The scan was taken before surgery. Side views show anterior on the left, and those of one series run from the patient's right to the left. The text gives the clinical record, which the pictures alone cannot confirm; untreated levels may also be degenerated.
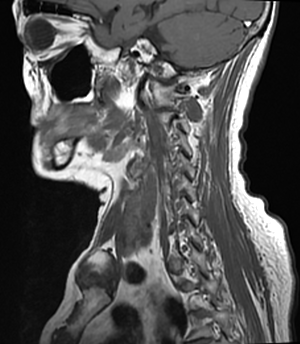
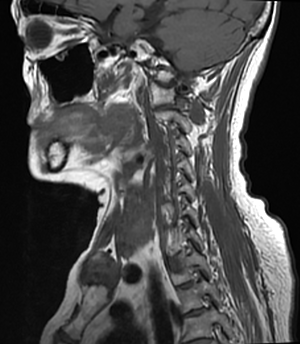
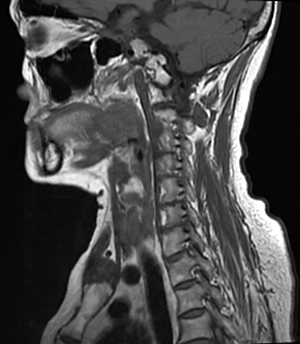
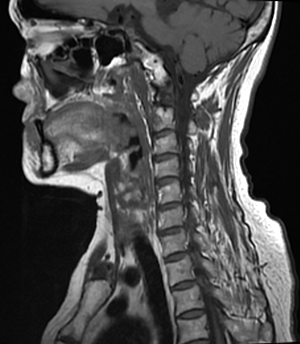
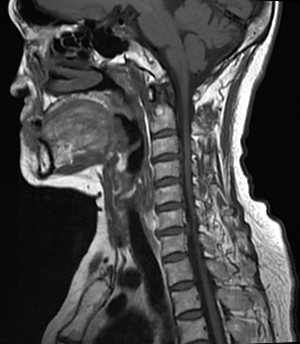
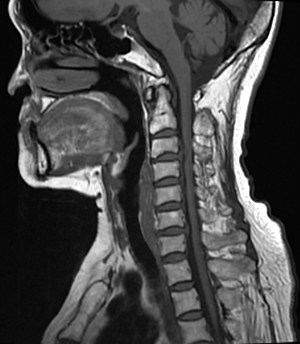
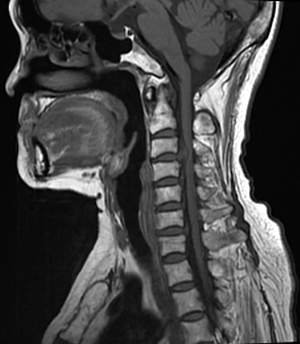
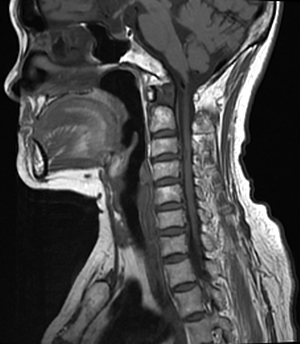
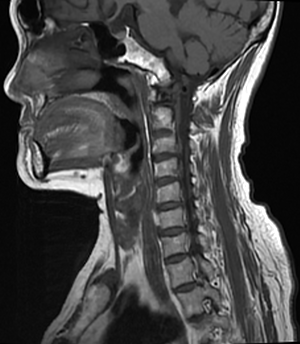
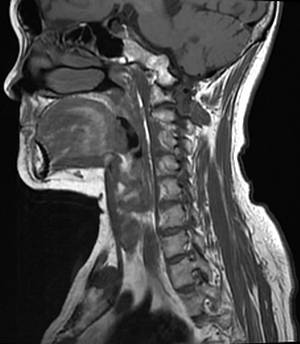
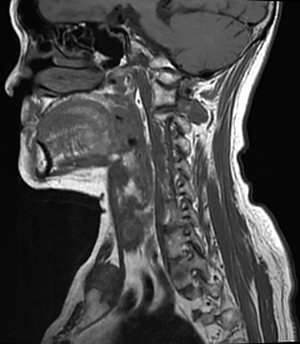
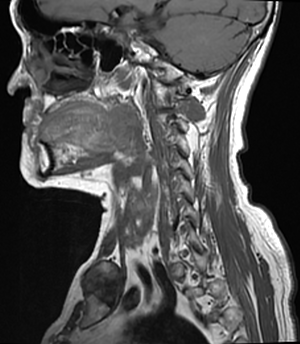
Images 1 to 12: sagittal T1 MRI.
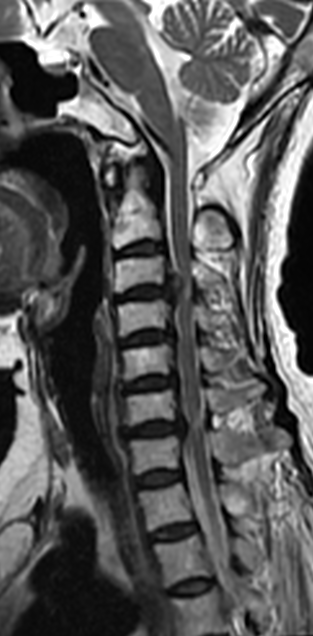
Image 13: sagittal T2-weighted MRI.
{"study": "cervical spine", "clinical_diagnosis": "cervical spondylosis", "levels": ["C3-4", "C6-7"], "operation": "anterior discectomy and fusion"}